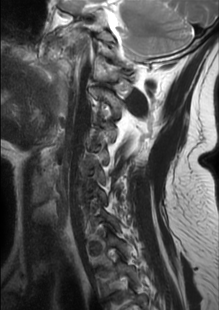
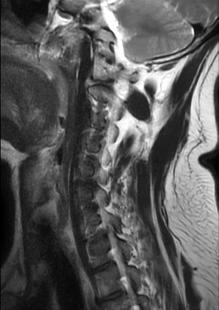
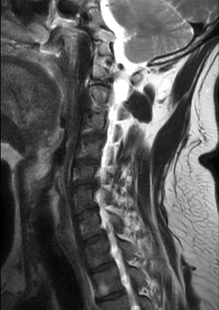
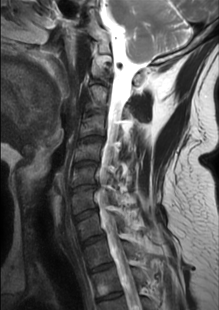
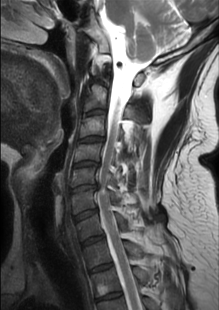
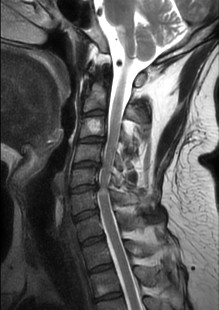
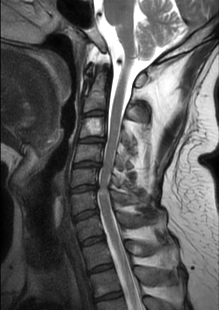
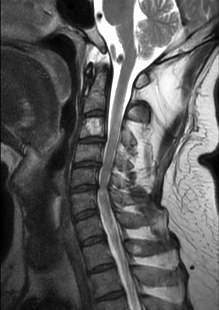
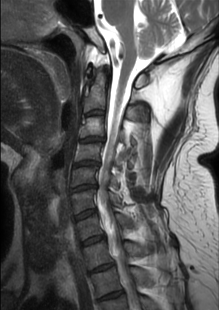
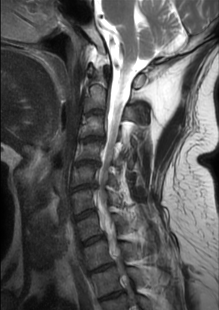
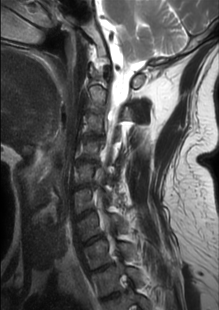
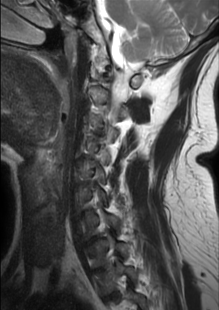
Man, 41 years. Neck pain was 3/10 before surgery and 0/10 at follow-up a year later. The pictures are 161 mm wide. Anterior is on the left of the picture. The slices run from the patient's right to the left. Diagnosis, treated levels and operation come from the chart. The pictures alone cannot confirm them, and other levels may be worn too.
Study: T2-weighted MRI in the sagittal plane of the cervical spine.
The patient has symptomatic cervical spondylosis. One disc level was treated: C5-6. Surgery was anterior discectomy and fusion at C5-6.